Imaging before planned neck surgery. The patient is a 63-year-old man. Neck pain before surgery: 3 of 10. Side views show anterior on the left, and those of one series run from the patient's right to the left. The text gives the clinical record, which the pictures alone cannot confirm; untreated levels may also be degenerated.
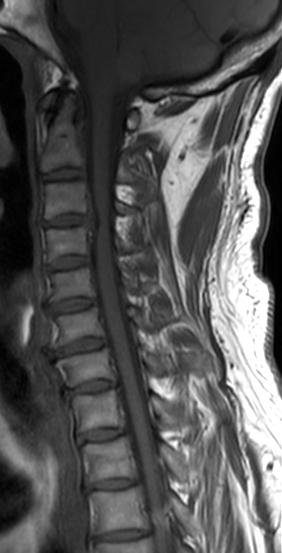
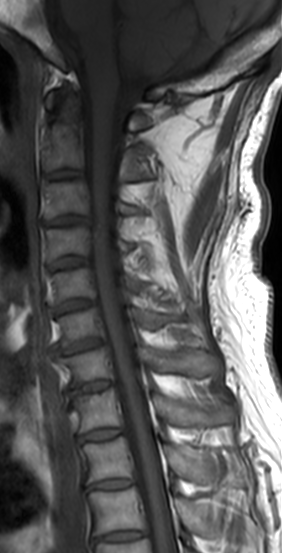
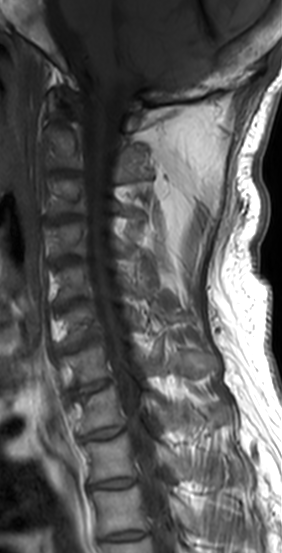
Images 1 to 3: sagittal T1-weighted MRI.
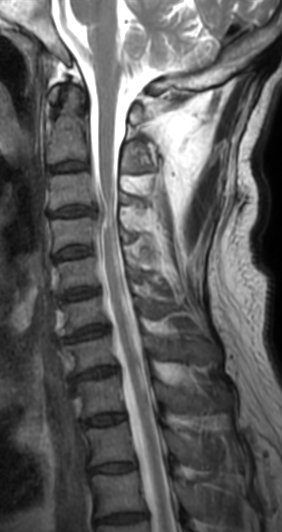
Image 4: sagittal T2-weighted MRI.
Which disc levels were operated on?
C3-4.
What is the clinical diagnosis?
Spondylosis of the cervical spine.
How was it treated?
Surgery was ACDF at C3-4.